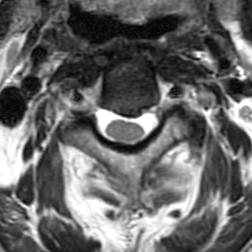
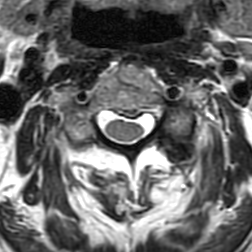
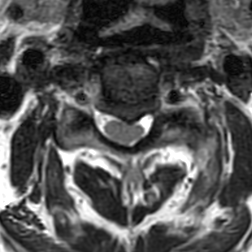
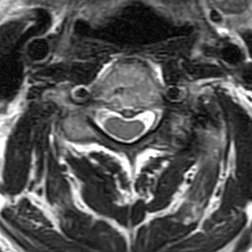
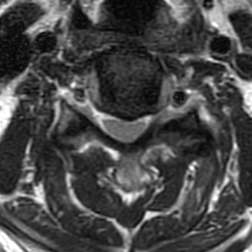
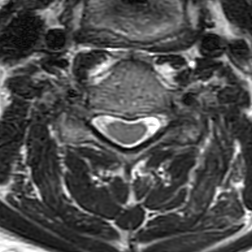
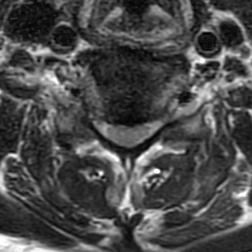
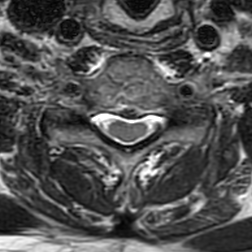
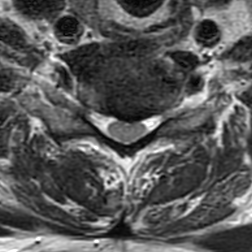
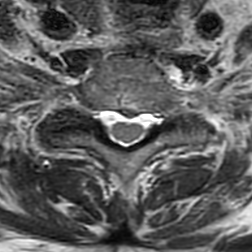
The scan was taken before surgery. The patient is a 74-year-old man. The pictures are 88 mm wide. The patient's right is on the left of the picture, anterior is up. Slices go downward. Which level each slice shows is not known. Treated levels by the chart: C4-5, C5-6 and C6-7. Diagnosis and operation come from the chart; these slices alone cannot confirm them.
T2-weighted MRI in the axial plane of the cervical spine. Diagnosis: spondylosis of the cervical spine.